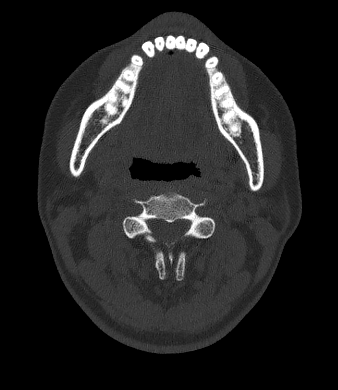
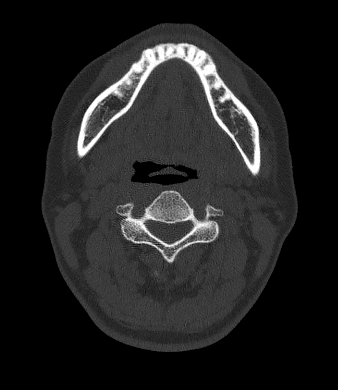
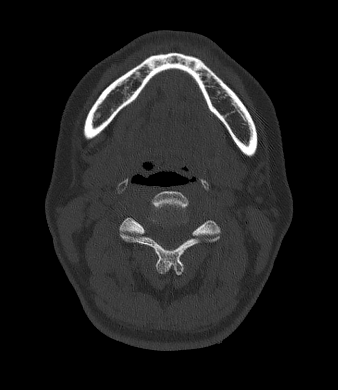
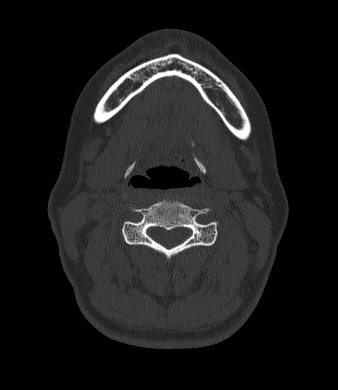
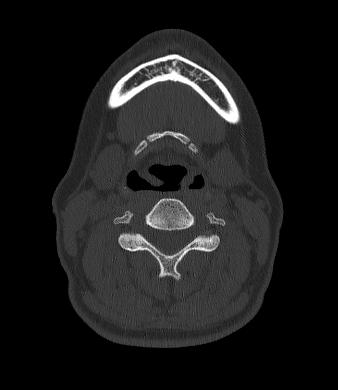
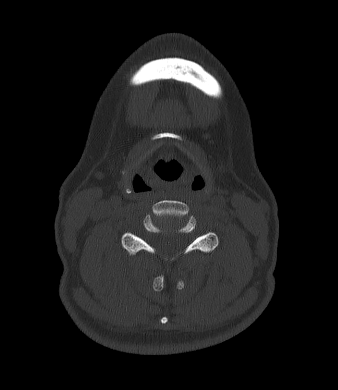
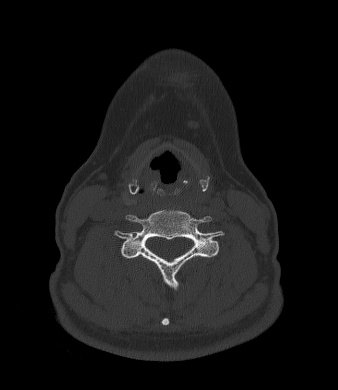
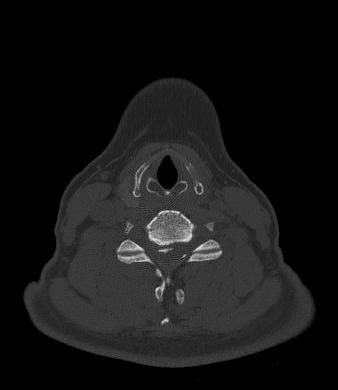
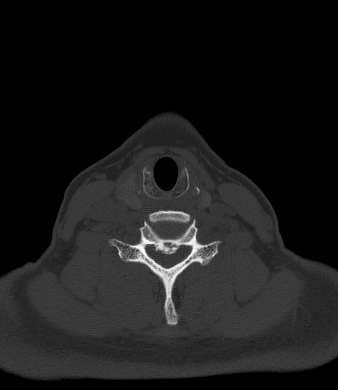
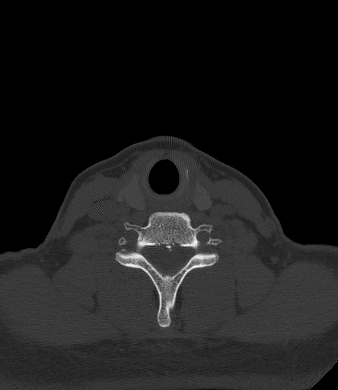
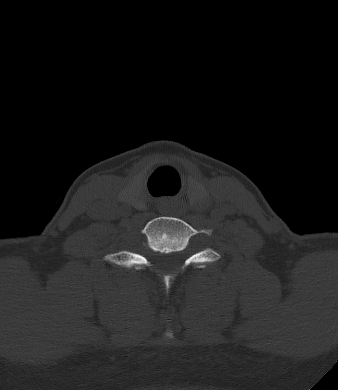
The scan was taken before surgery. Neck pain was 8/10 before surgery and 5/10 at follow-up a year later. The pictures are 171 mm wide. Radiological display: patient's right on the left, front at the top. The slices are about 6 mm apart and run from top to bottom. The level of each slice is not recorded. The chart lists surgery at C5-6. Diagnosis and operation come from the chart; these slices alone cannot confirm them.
Study: This is an axial CT of the neck.
Clinical diagnosis: spondylosis of the cervical spine. Surgery was anterior cervical discectomy and fusion.